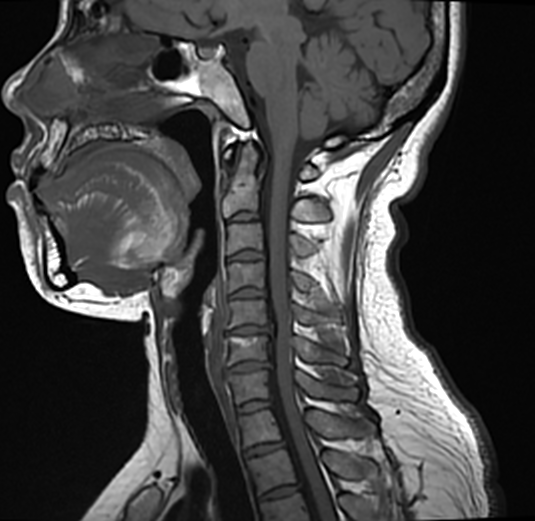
Image 1: sagittal T1 MRI.
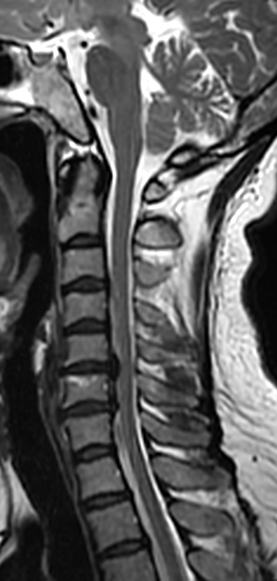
Image 2: sagittal T2 MRI.
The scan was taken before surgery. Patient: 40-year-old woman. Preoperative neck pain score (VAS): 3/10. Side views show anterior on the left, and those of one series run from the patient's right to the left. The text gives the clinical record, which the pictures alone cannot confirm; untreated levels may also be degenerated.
{"study": "cervical spine", "clinical_diagnosis": "spondylosis of the cervical spine", "levels": ["C5-6", "C6-7"], "operation": "anterior cervical discectomy and fusion"}